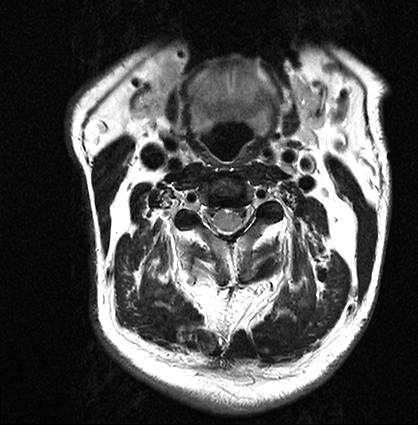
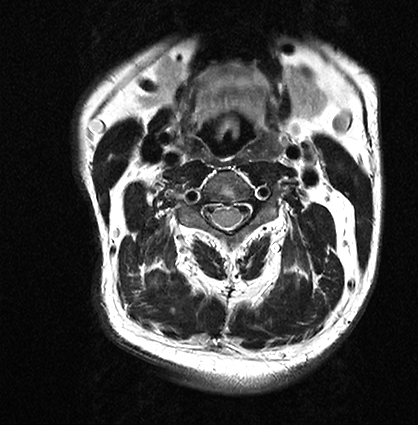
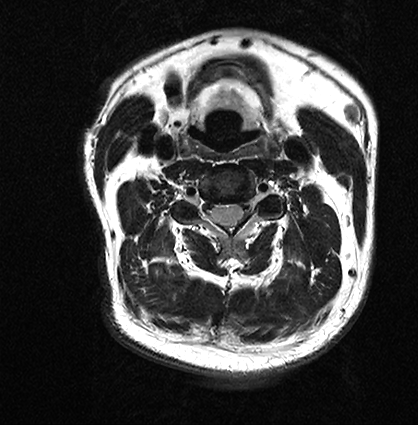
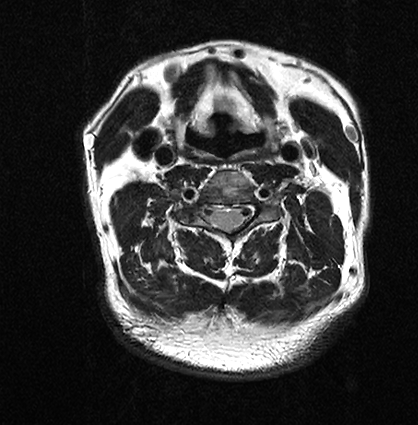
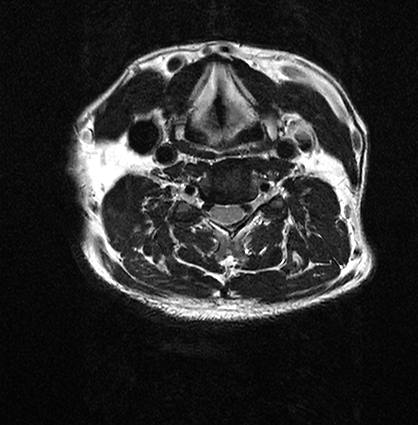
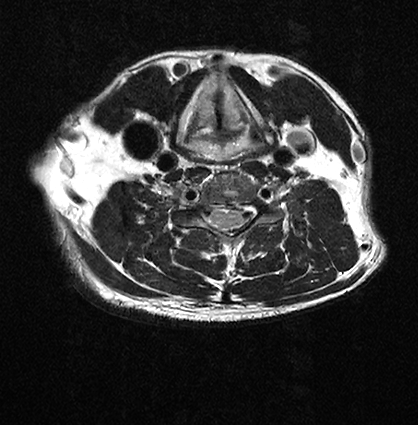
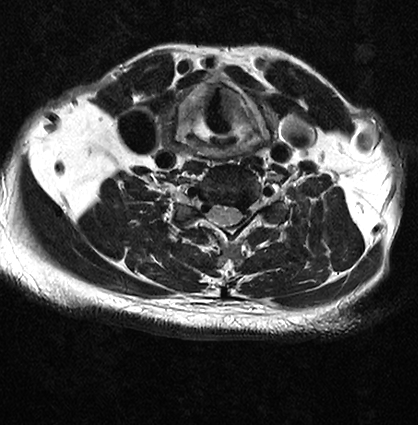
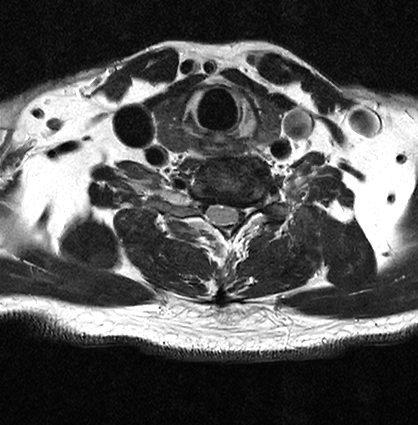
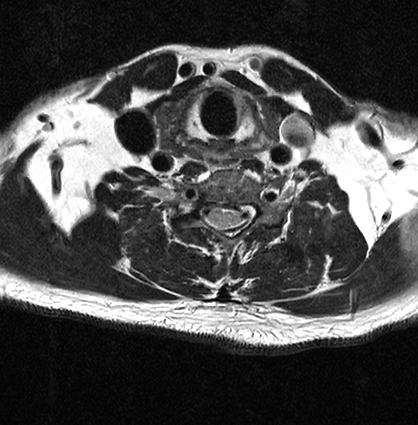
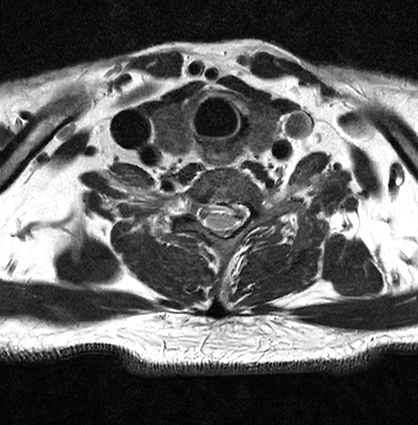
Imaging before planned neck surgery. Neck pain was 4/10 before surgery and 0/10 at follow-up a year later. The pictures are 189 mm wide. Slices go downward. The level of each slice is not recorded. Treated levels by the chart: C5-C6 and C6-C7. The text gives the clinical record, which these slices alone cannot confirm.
- This is an axial T2-weighted MRI of the neck.
- Clinical diagnosis: symptomatic cervical spondylosis.
- The patient went on to anterior cervical discectomy and fusion (ACDF).